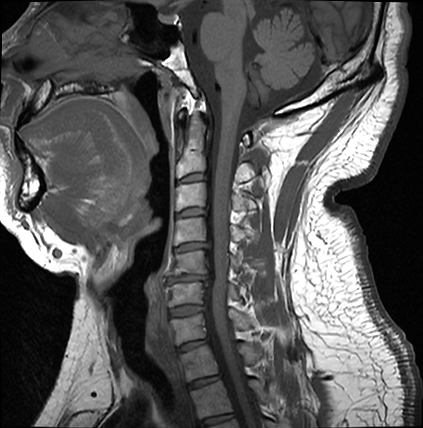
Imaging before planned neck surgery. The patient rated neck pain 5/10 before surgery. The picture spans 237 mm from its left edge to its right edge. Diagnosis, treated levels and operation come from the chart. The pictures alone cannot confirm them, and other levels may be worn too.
- Cervical spine, T1-weighted MRI in the sagittal plane.
- The clinical diagnosis was spondylosis of the cervical spine.
- Surgery treated C5-C6.
- The patient went on to ACDF at C5-C6.